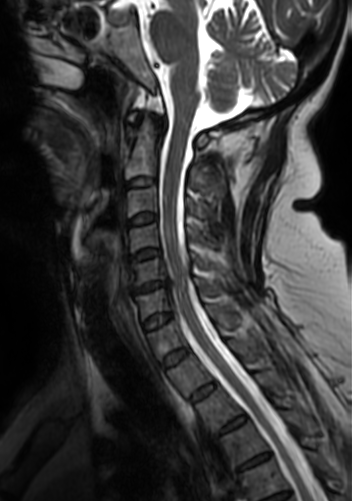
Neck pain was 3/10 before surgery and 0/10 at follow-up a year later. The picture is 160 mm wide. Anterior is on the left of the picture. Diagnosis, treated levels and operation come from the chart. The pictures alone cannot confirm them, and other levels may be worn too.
Cervical spine, sagittal T2-weighted MRI. Clinical diagnosis: symptomatic cervical spondylosis. The treated level is C5/C6. Surgery was anterior cervical discectomy and fusion (ACDF) at C5/C6.